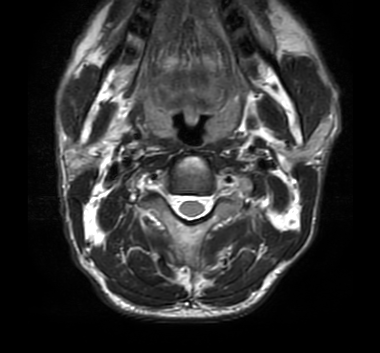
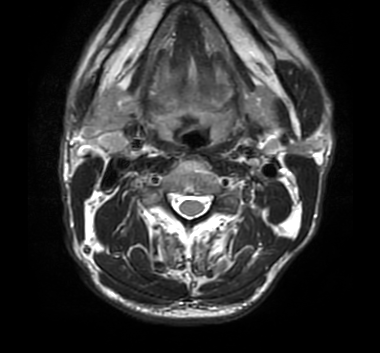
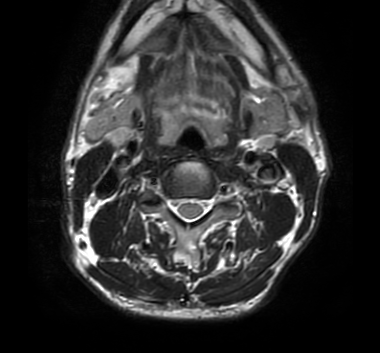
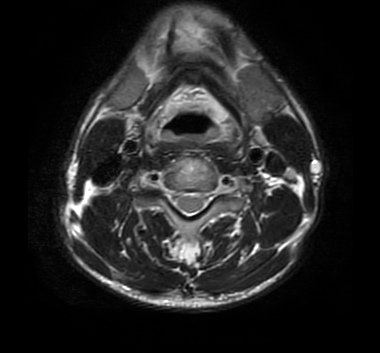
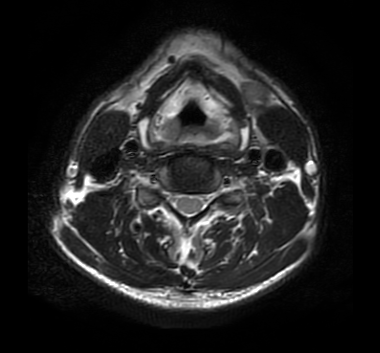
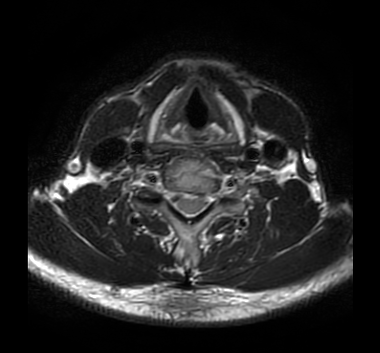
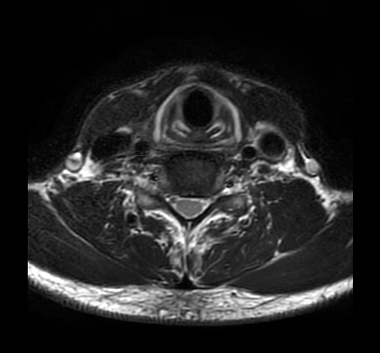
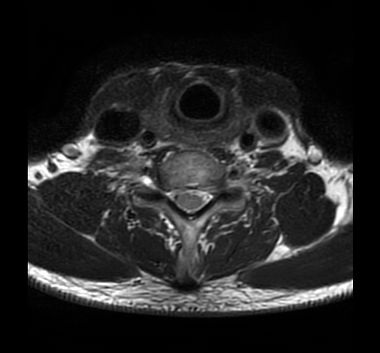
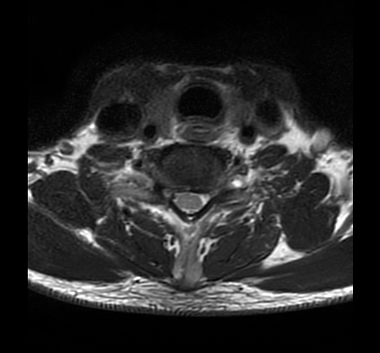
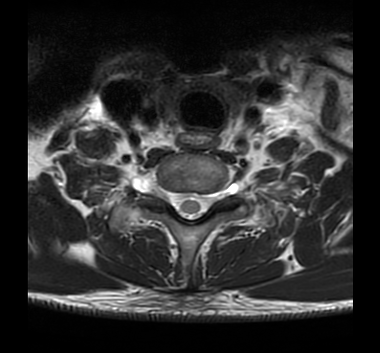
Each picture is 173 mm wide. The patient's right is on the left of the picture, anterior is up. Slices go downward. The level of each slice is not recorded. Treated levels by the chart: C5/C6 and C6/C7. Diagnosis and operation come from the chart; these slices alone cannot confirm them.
{"study": "transverse T2 MRI", "clinical_diagnosis": "cervical spondylosis", "operation": "ACDF"}